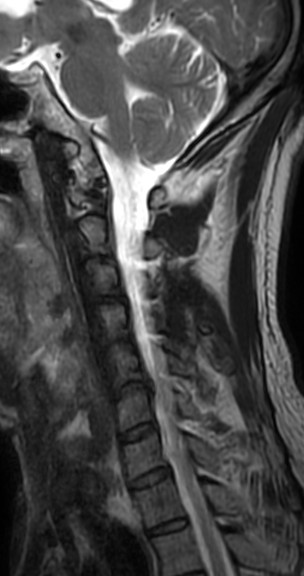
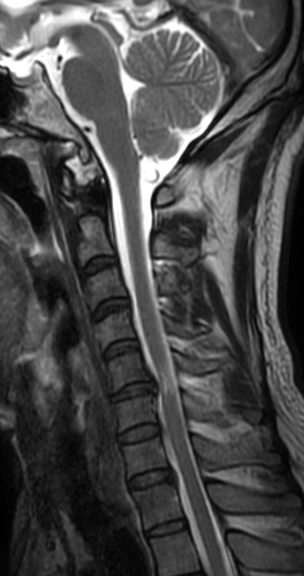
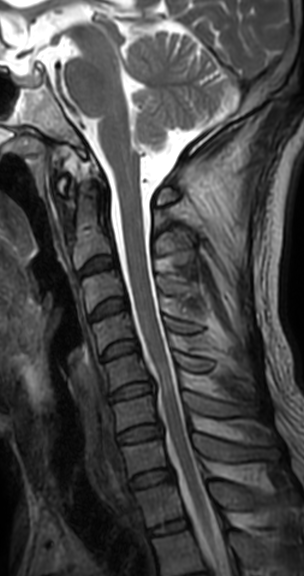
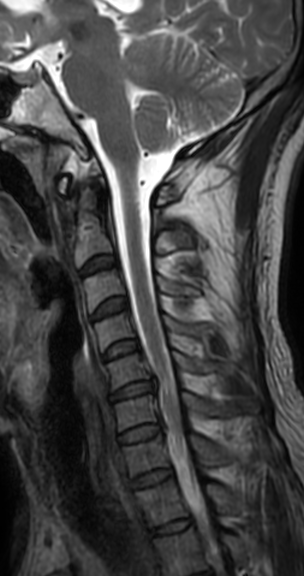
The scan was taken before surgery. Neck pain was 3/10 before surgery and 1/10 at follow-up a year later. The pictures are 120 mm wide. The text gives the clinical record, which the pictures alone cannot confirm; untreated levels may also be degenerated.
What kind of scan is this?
Cervical spine, sagittal T2-weighted MRI.
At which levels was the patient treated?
C5/C6.
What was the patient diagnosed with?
Spondylosis of the cervical spine.
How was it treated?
Surgery was anterior cervical discectomy and fusion (ACDF) at C5/C6.